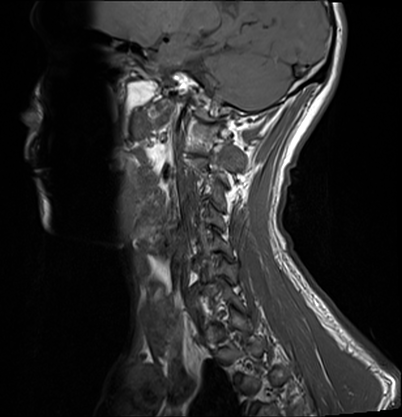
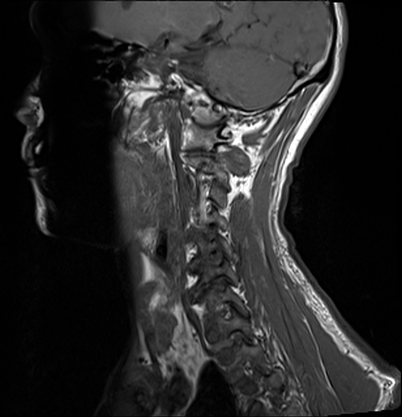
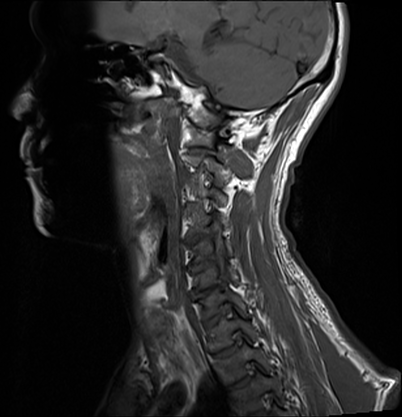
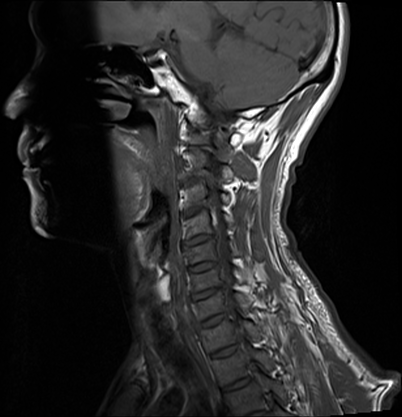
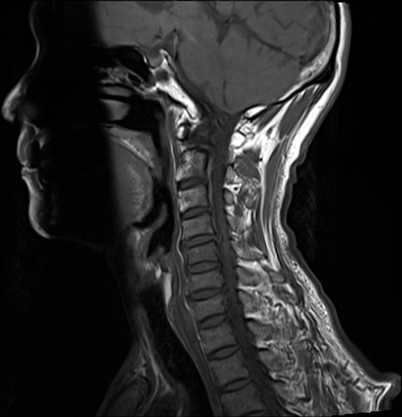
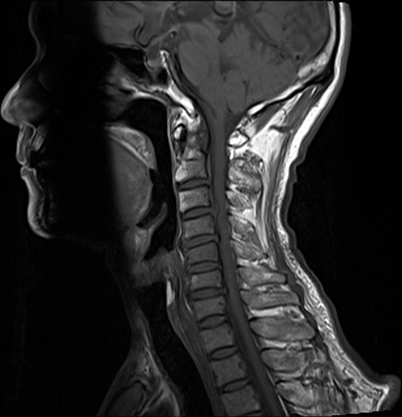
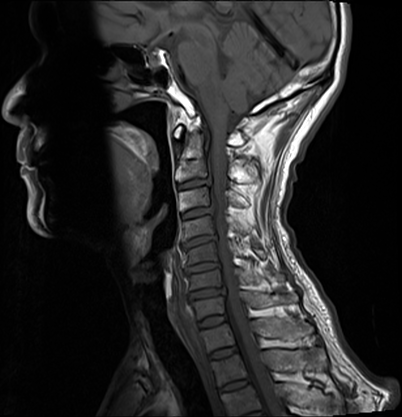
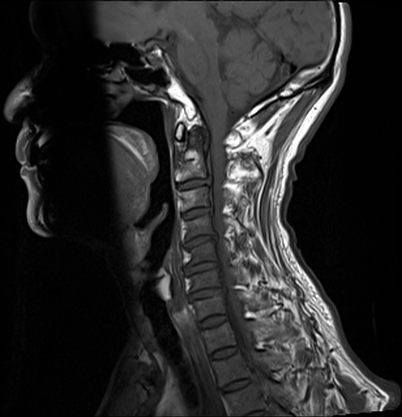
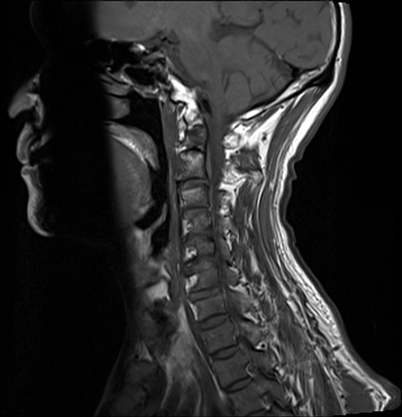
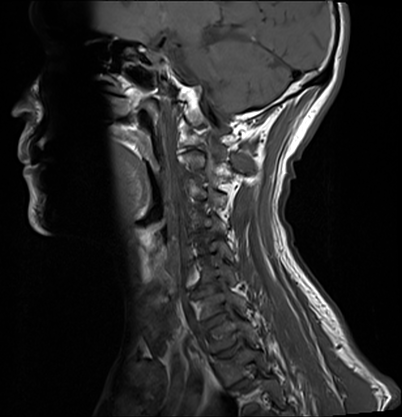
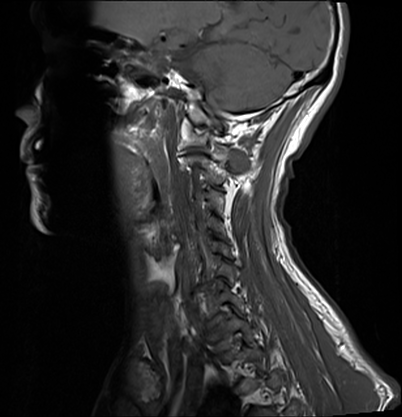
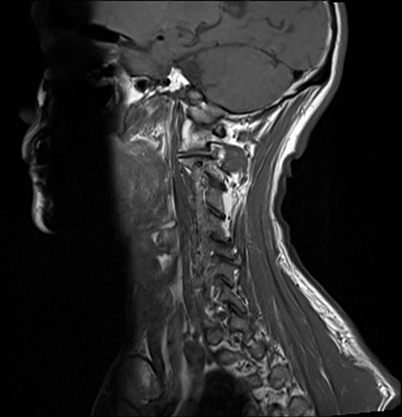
Images 1 to 12: sagittal T1 MRI.
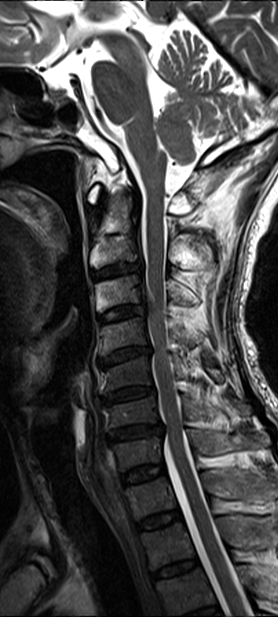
Image 13: sagittal T2 MRI.
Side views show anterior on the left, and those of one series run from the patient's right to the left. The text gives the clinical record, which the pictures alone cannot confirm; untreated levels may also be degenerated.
Clinical diagnosis: symptomatic cervical spondylosis. Surgery treated C3/C4 and C4/C5. The patient went on to ACDF at C3/C4 and C4/C5.